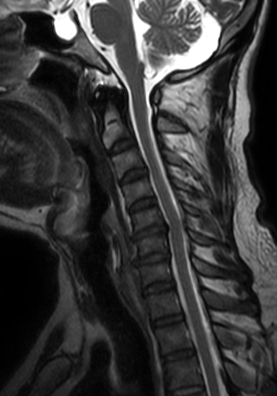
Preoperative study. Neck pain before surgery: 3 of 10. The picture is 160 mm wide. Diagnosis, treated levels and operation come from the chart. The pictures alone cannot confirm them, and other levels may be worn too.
- Cervical spine, sagittal T2-weighted MRI.
- Diagnosis: cervical spondylosis.
- Two disc levels were treated: C5-6 and C6-7.
- Surgery was anterior discectomy and fusion at C5-6 and C6-7.